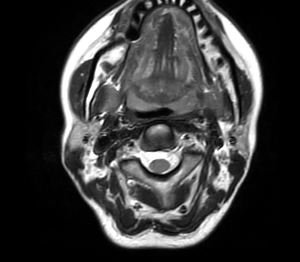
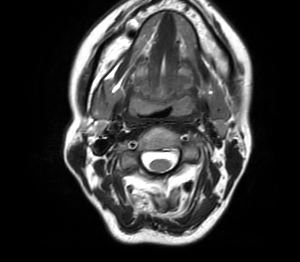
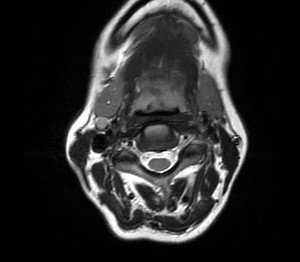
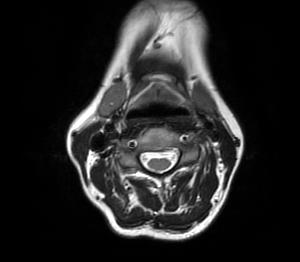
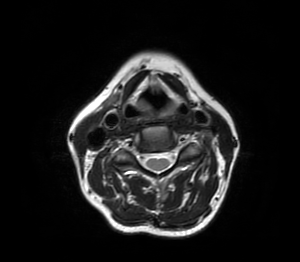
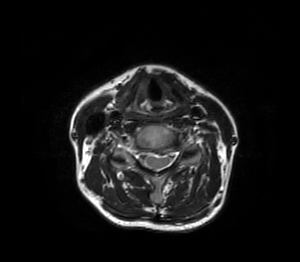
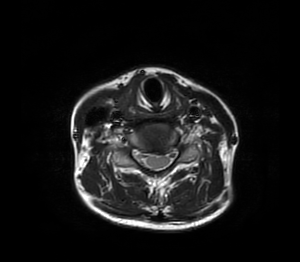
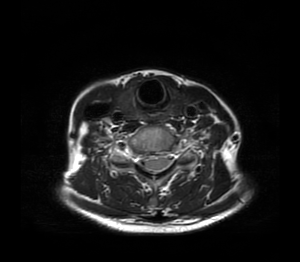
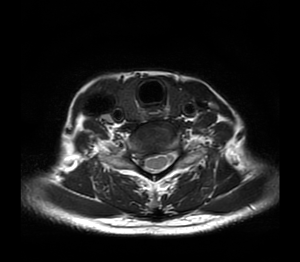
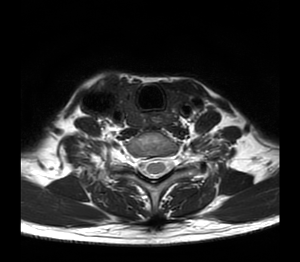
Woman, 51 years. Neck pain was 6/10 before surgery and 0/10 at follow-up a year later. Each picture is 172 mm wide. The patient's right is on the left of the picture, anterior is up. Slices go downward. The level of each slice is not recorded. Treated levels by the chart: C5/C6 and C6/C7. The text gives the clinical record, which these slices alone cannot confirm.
- This is a transverse T2 MRI of the neck.
- The clinical diagnosis was spondylosis of the cervical spine.